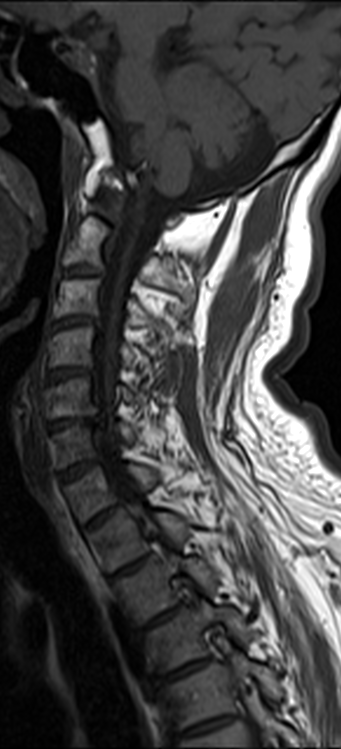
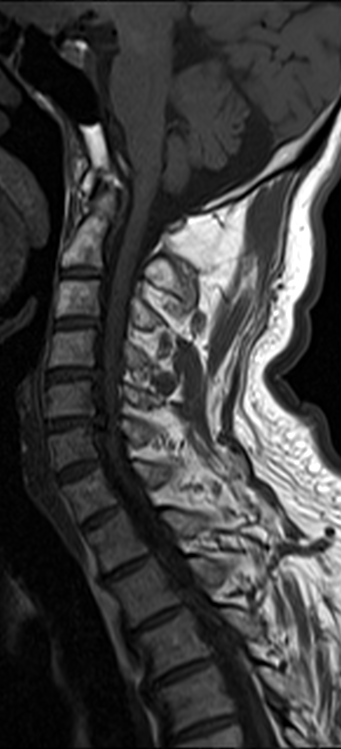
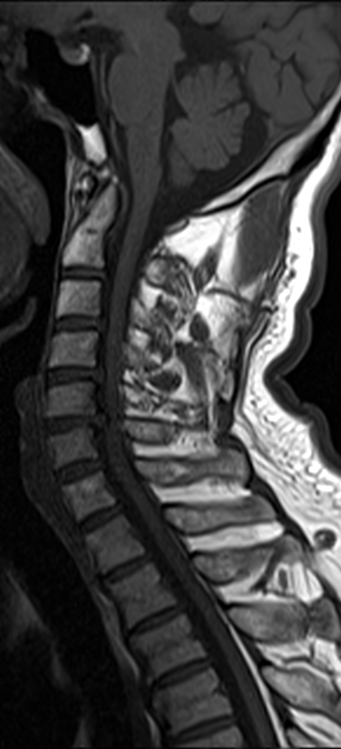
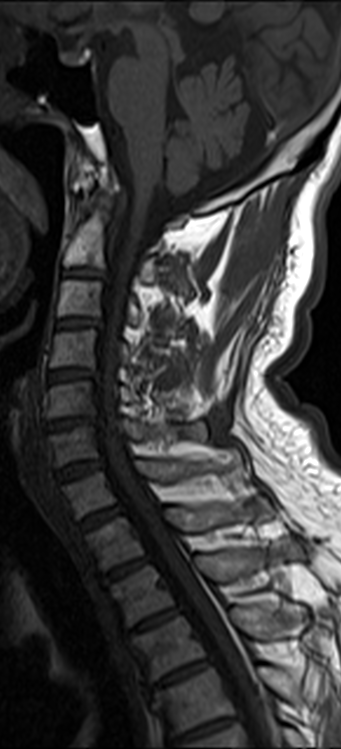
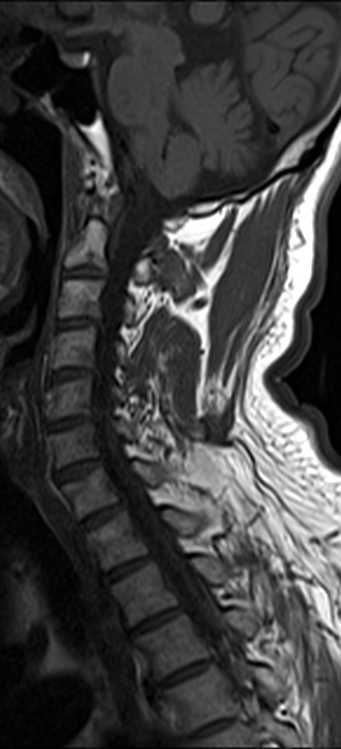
Images 1 to 5: sagittal T1-weighted MRI.
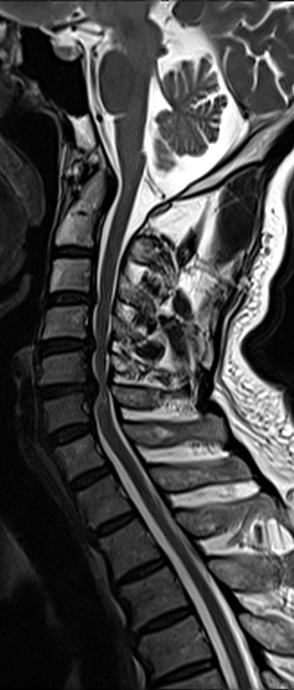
Image 6: T2-weighted MRI in the sagittal plane.
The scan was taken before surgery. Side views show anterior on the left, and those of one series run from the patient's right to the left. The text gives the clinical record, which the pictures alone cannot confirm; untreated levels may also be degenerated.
Diagnosis: symptomatic cervical spondylosis. The levels chosen for surgery are C4-5 and C5-6. The patient went on to anterior cervical corpectomy and fusion (ACCF) of C5, which treats C4-5 and C5-6.